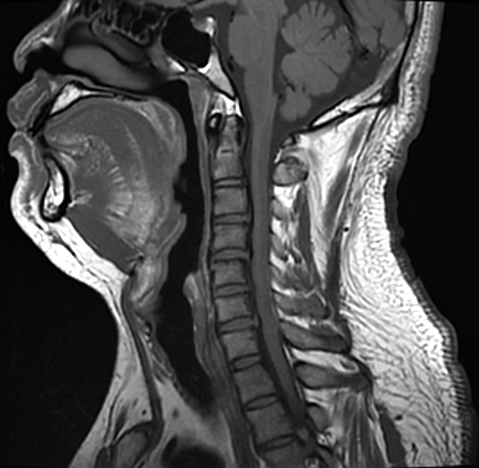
Image 1: T1-weighted MRI in the sagittal plane.
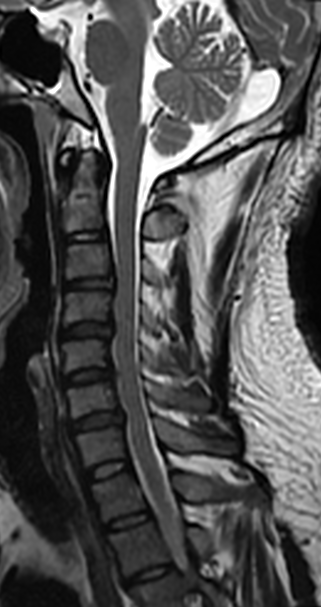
Image 2: sagittal T2 MRI.
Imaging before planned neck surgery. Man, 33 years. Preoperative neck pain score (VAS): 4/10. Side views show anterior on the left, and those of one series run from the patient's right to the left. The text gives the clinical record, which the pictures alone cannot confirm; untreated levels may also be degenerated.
Clinical diagnosis: cervical spondylosis. The treated levels are C5-6 and C6-7.